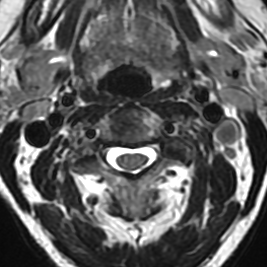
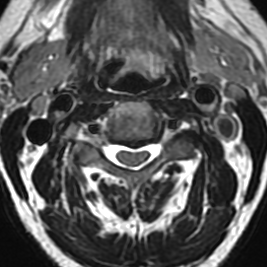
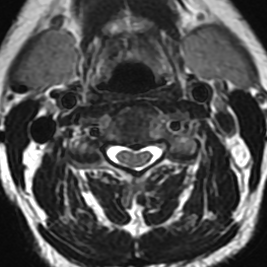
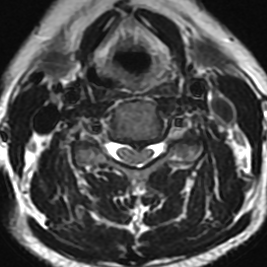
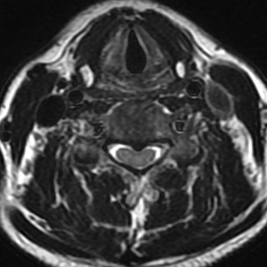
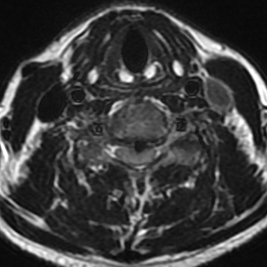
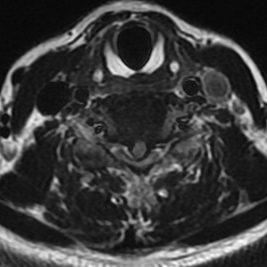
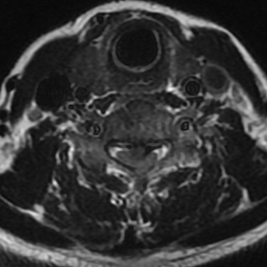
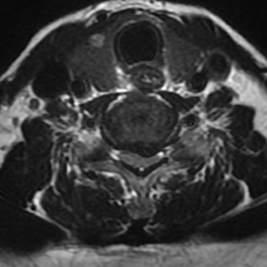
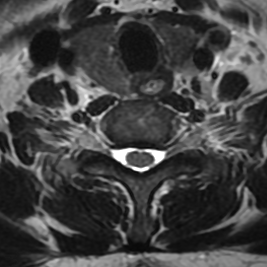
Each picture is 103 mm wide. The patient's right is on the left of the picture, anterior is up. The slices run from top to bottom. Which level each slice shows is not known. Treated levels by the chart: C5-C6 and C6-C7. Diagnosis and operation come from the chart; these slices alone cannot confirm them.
Transverse T2 MRI of the cervical spine. The clinical diagnosis was cervical spondylosis. The patient went on to anterior cervical corpectomy and fusion.